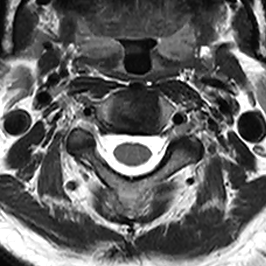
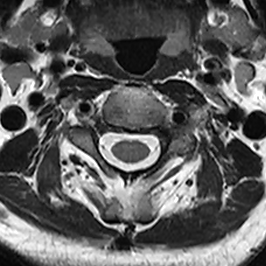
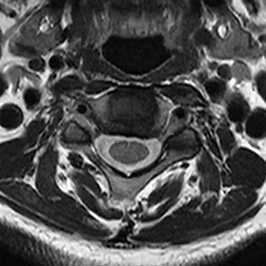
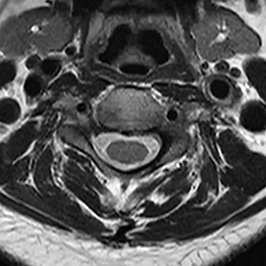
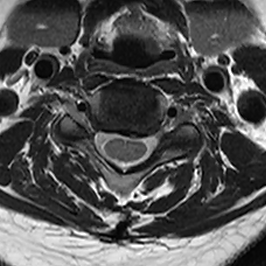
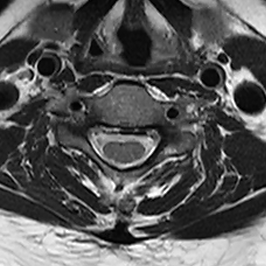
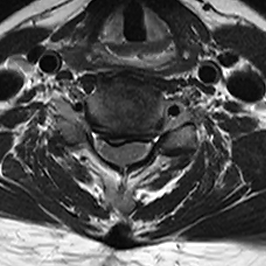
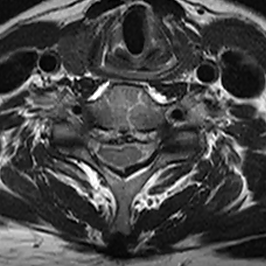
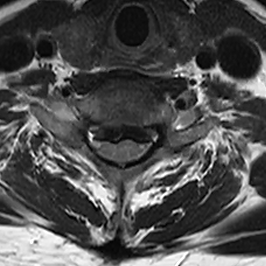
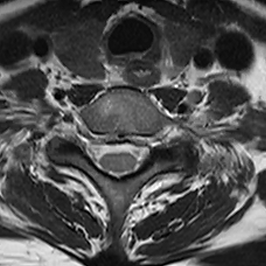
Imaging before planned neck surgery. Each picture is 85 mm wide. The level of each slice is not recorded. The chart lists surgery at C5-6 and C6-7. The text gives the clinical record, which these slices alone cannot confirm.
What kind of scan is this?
T2-weighted MRI in the axial plane of the cervical spine.
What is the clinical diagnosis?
Spondylosis of the cervical spine.
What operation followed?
The patient went on to anterior cervical discectomy and fusion.